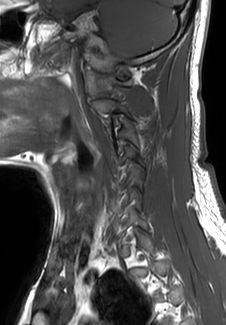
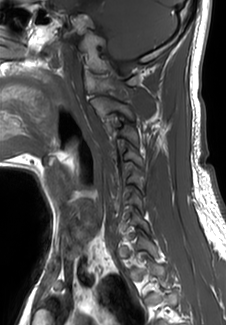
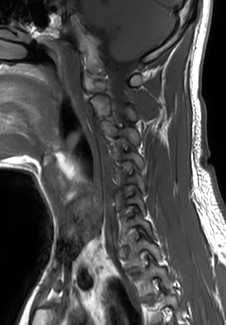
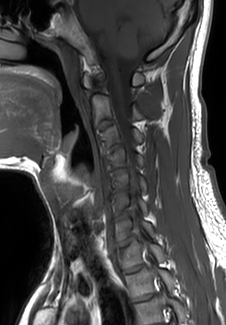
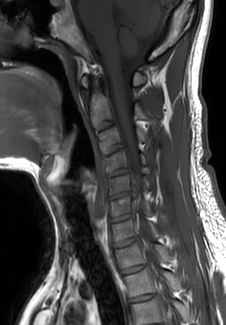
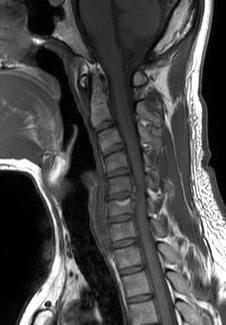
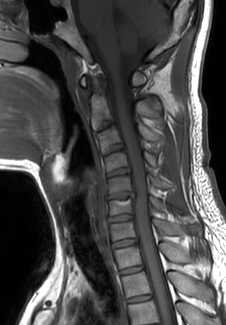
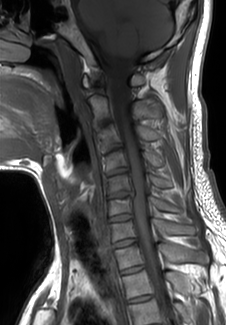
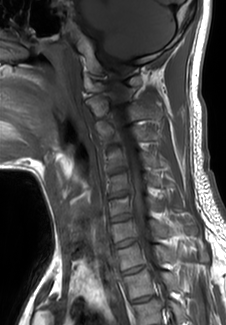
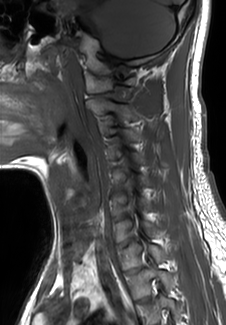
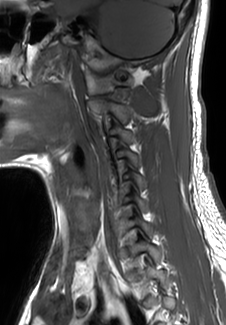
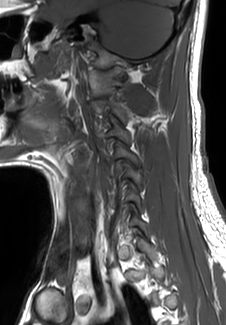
Images 1 to 12: sagittal T1 MRI.
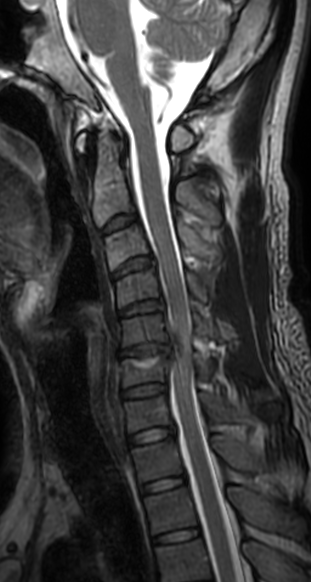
Image 13: sagittal T2-weighted MRI.
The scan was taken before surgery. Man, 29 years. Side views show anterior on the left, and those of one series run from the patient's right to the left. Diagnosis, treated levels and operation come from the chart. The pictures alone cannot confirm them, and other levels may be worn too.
{"study": "cervical spine", "clinical_diagnosis": "cervical spondylotic myeloradiculopathy", "levels": ["C5-6"], "operation": "anterior cervical discectomy and fusion"}